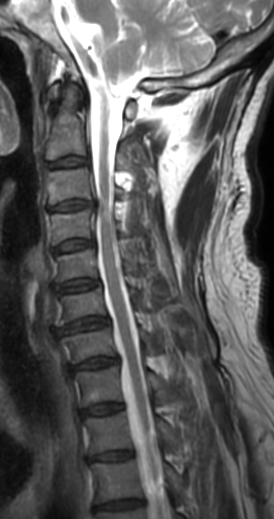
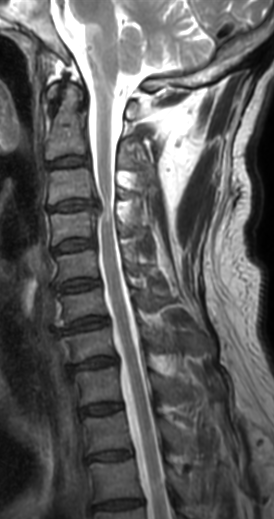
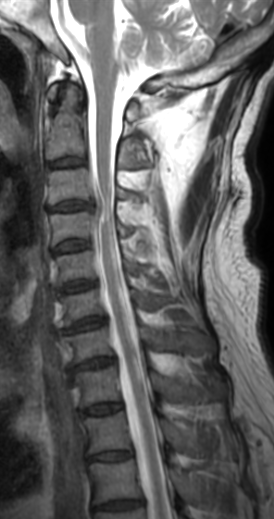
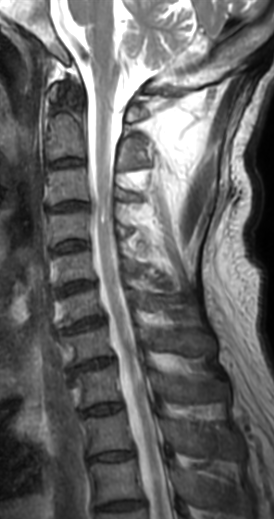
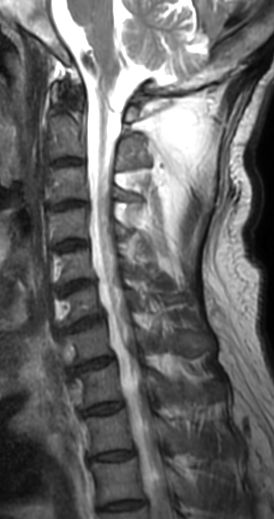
Images 1 to 5: sagittal T2 MRI.
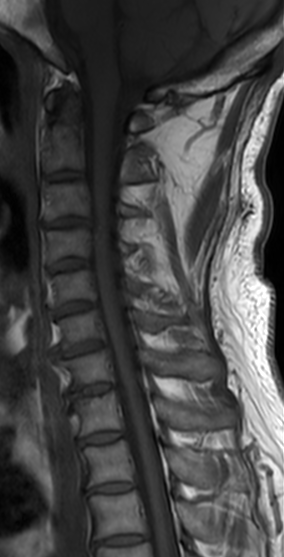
Image 6: T1-weighted MRI in the sagittal plane.
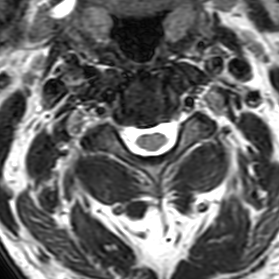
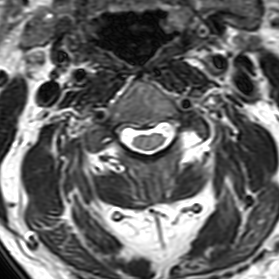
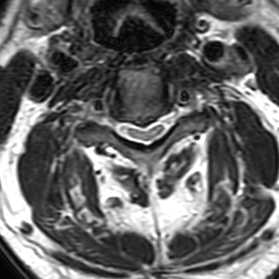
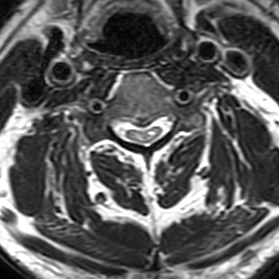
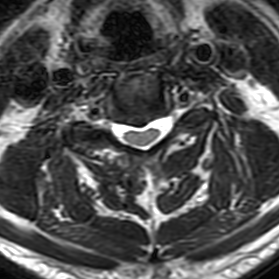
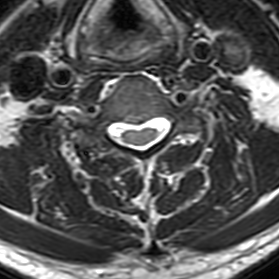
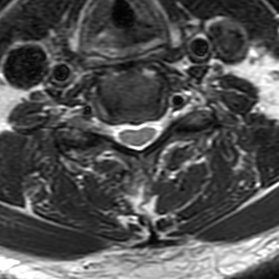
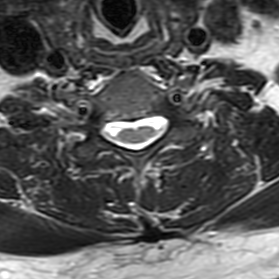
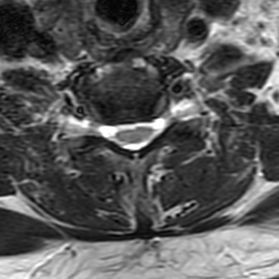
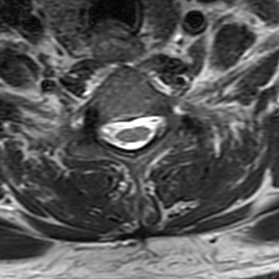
Images 7 to 16: transverse T2 MRI.
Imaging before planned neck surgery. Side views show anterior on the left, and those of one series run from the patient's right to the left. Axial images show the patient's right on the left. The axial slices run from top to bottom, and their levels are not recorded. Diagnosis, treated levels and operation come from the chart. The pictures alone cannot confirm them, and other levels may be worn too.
{"study": "cervical spine", "clinical_diagnosis": "cervical spondylosis", "levels": ["C3-4"], "operation": "anterior cervical discectomy and fusion"}